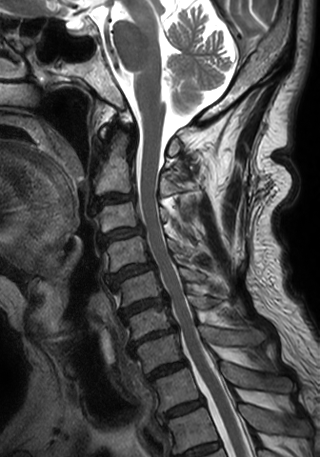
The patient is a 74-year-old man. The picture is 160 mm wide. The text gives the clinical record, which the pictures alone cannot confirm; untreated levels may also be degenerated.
Cervical spine, sagittal T2-weighted MRI. Clinical diagnosis: cervical spondylosis. The levels chosen for surgery are C4/C5, C5/C6 and C6/C7. Treatment: anterior cervical discectomy and fusion (ACDF), C4/C5, C5/C6 and C6/C7.